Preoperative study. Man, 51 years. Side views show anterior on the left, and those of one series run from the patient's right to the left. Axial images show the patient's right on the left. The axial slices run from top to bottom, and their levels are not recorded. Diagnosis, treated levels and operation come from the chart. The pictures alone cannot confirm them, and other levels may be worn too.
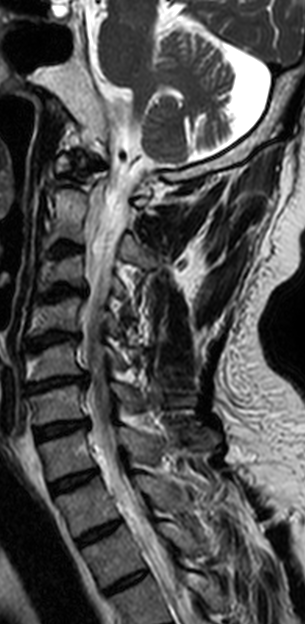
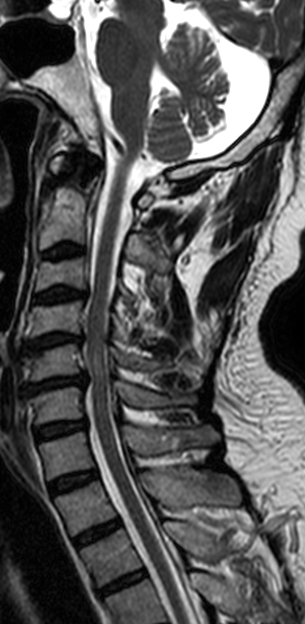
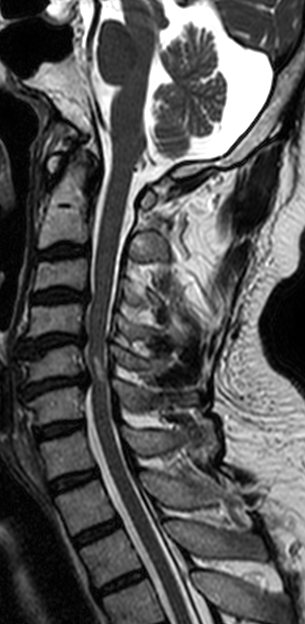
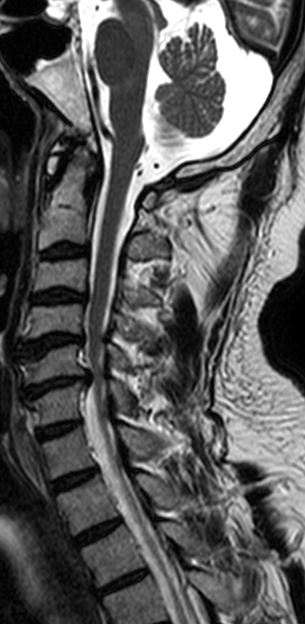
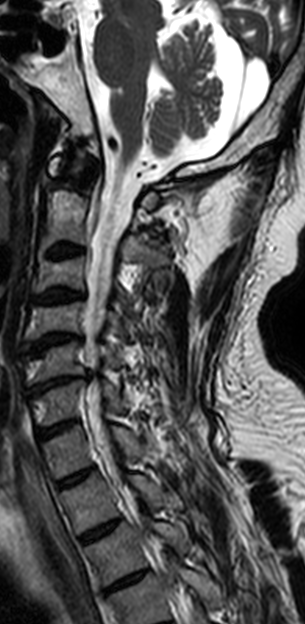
Images 1 to 5: sagittal T2 MRI.
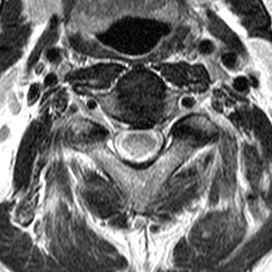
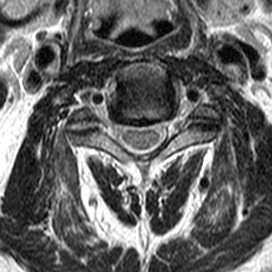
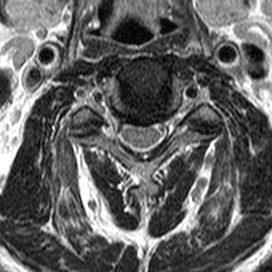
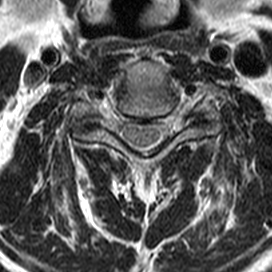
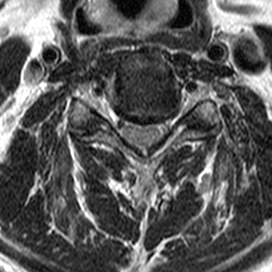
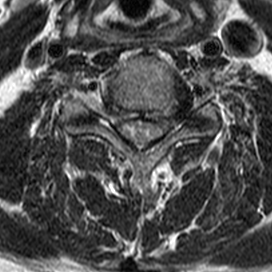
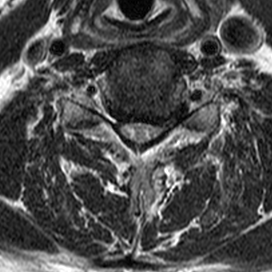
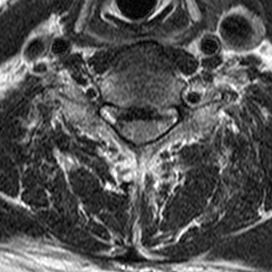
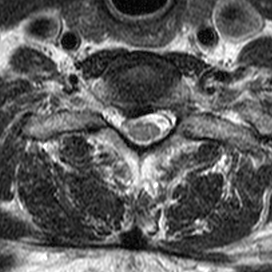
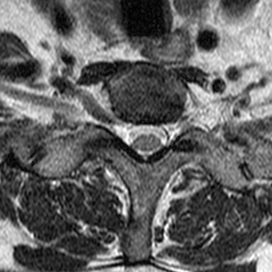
Images 6 to 15: transverse T2 MRI.
Diagnosis: symptomatic cervical spondylosis. The level chosen for surgery is C5/C6. Treatment: anterior cervical discectomy and fusion, C5/C6.